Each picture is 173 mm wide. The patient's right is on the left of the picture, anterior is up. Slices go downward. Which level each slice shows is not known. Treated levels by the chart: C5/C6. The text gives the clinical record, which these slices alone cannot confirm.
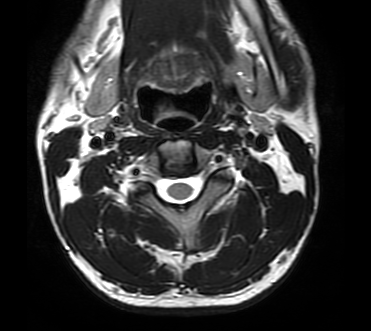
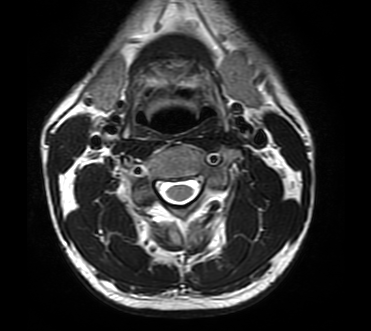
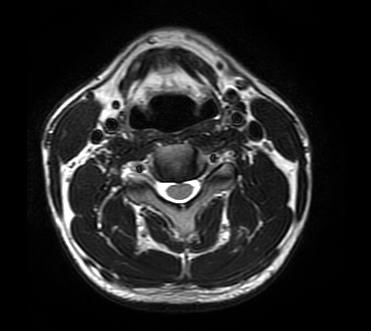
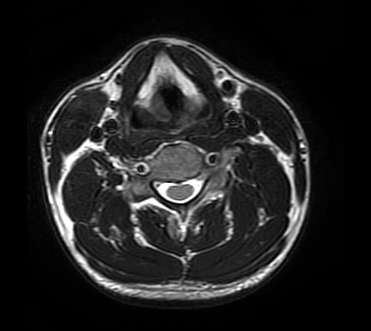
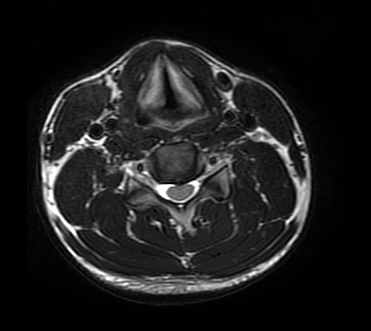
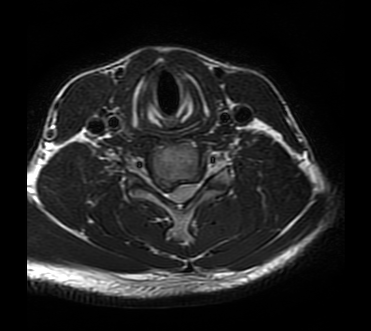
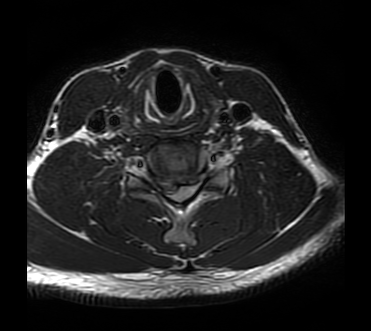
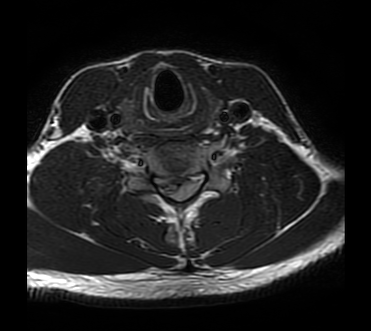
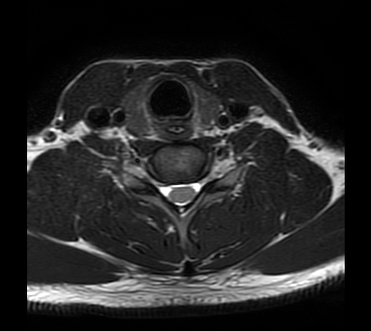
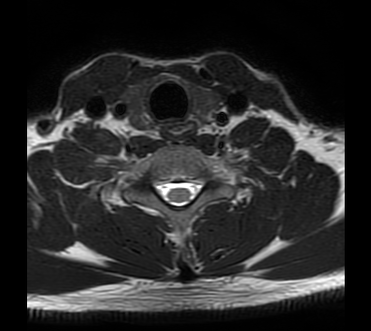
{"study": "T2-weighted MRI in the axial plane", "clinical_diagnosis": "mixed cervical spondylotic myelopathy and radiculopathy", "operation": "anterior cervical discectomy and fusion"}